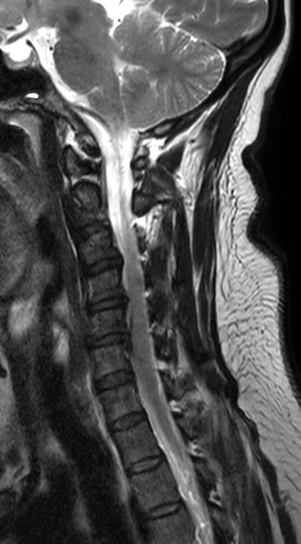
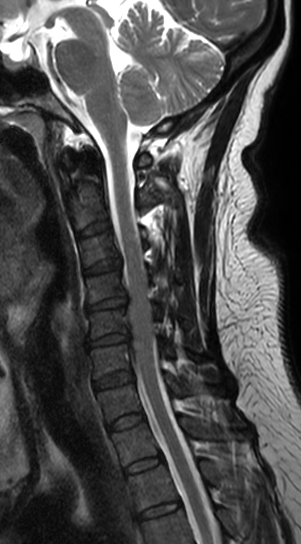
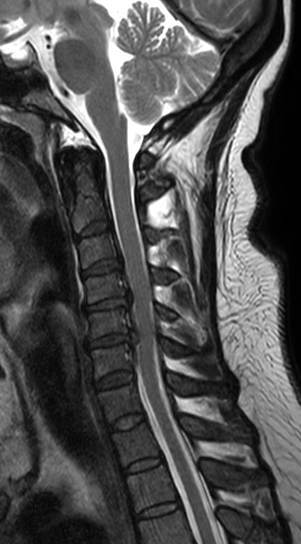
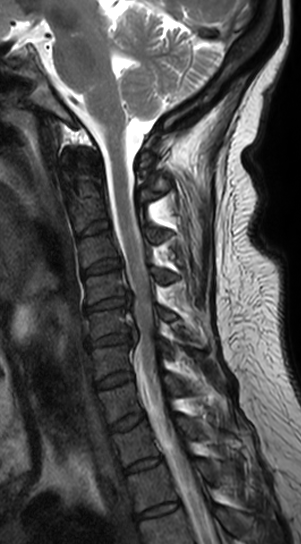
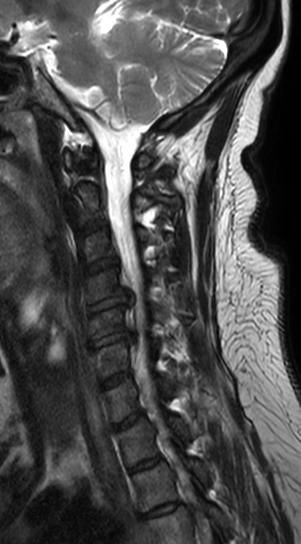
Images 1 to 5: sagittal T2-weighted MRI.
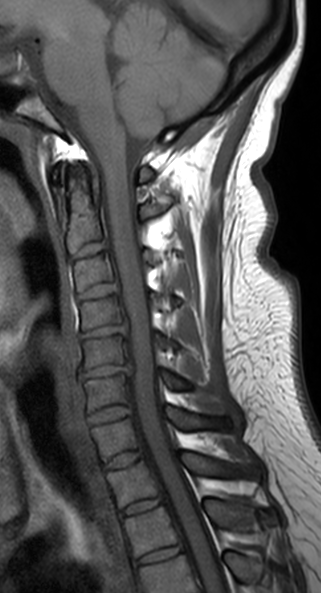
Image 6: sagittal T1-weighted MRI.
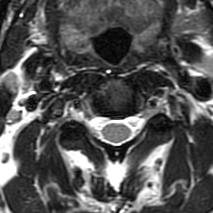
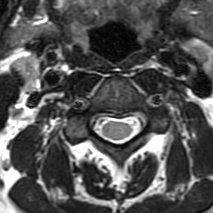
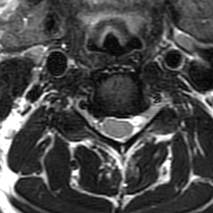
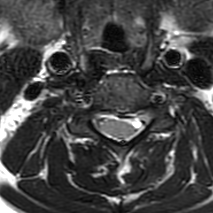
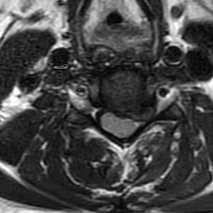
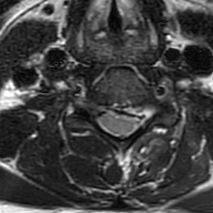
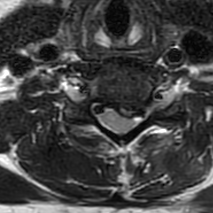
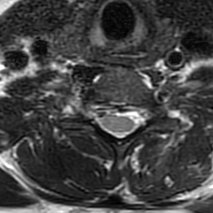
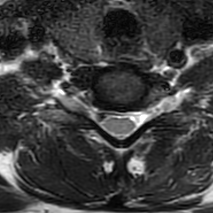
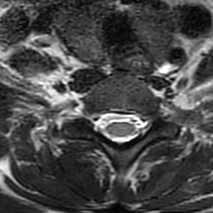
Images 7 to 16: T2-weighted MRI in the axial plane.
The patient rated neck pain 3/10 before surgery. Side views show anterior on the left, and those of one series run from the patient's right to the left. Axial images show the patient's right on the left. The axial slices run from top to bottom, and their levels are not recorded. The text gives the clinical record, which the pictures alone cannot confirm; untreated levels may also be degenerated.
The clinical diagnosis was cervical spondylosis. Surgery treated C4-5 and C5-6.